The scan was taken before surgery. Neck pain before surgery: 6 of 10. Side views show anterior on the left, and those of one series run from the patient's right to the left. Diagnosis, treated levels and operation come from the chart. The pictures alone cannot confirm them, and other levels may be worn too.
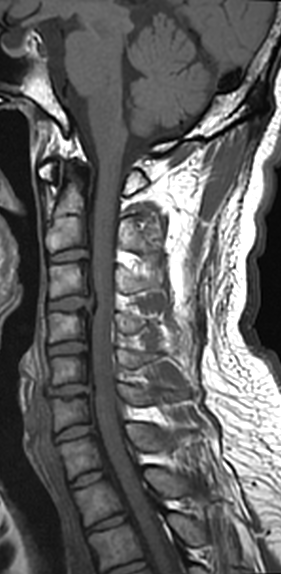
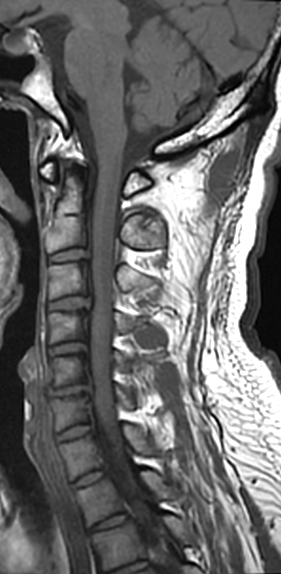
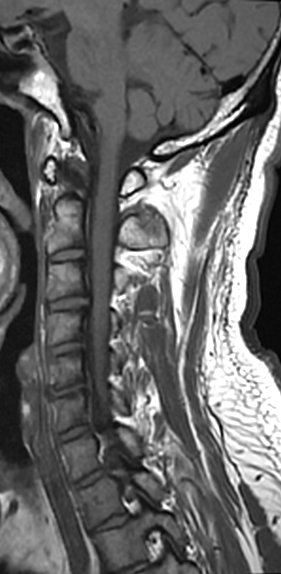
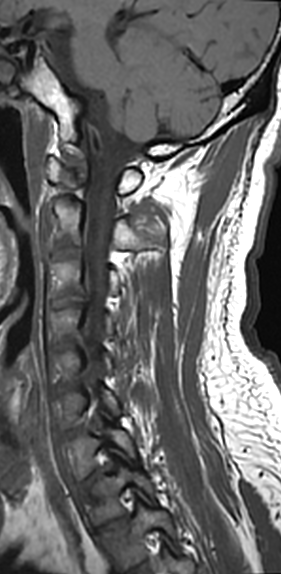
Images 1 to 4: sagittal T1 MRI.
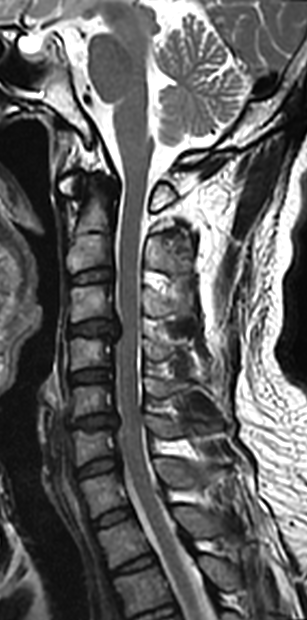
Image 5: sagittal T2-weighted MRI.
The patient has symptomatic cervical spondylosis. Two disc levels were treated: C3-4 and C5-6. The patient went on to anterior cervical discectomy and fusion at C3-4 and C5-6.